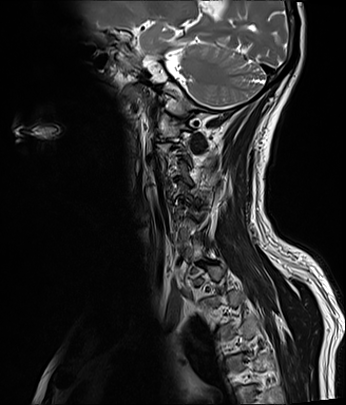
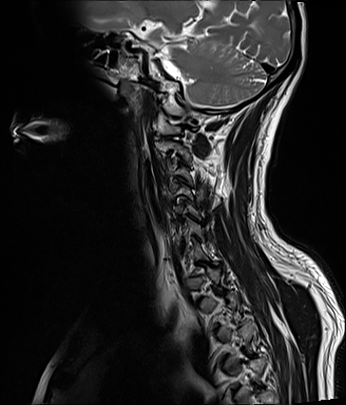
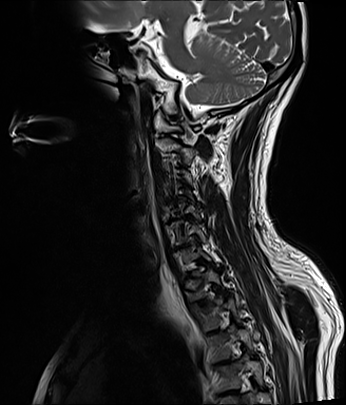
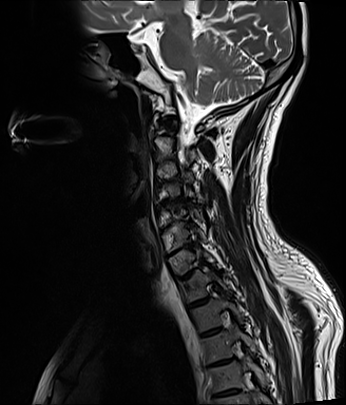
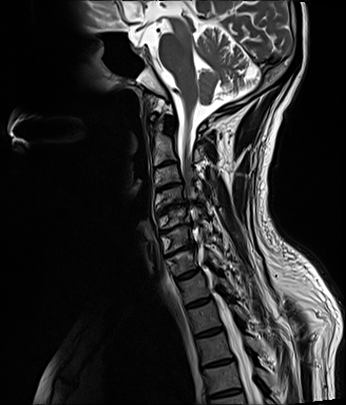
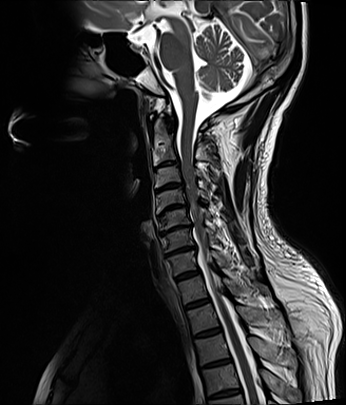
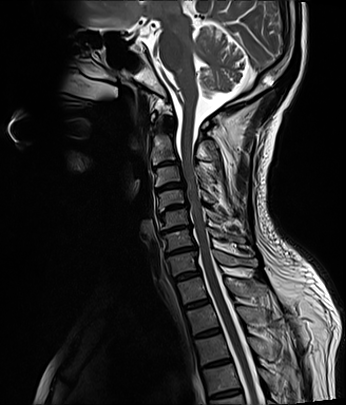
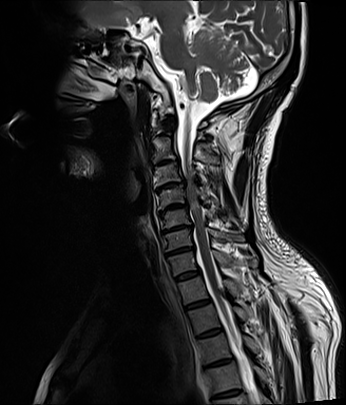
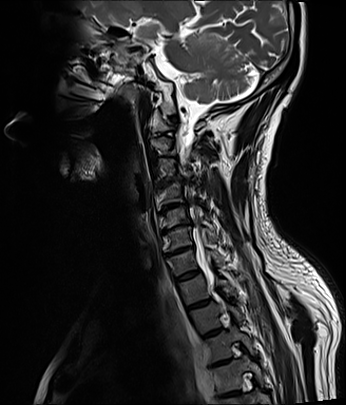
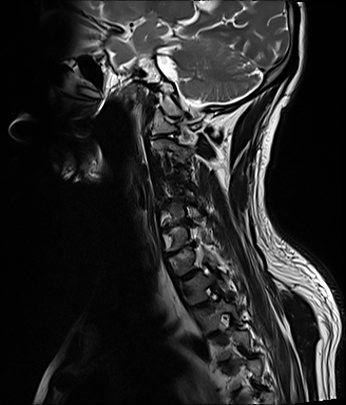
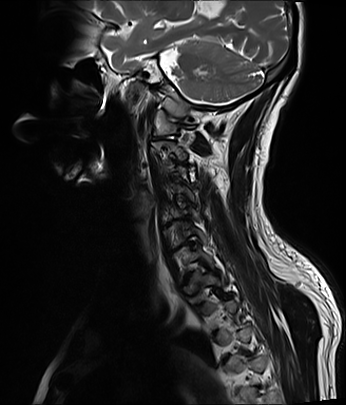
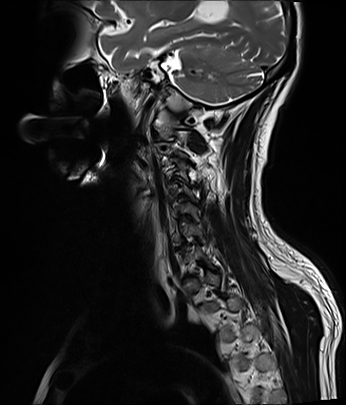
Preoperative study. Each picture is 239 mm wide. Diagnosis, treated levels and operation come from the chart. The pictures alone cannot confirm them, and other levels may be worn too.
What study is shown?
Cervical spine, T2-weighted MRI in the sagittal plane.
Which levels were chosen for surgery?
C4/C5 and C5/C6.
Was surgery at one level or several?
Two levels.
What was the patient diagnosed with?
Cervical spondylosis.
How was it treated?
Surgery was hybrid anterior surgery combining discectomy and corpectomy with fusion at C4/C5 and C5/C6.